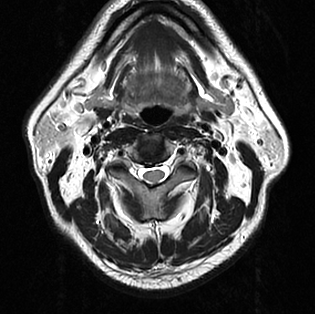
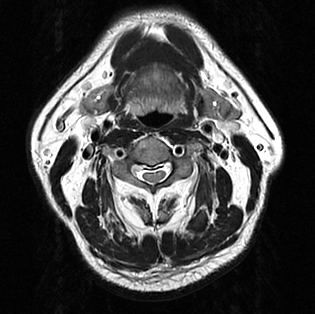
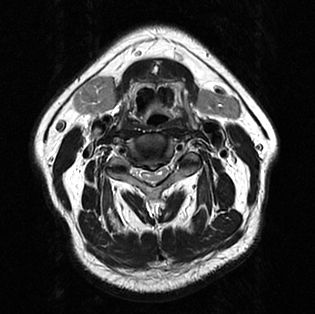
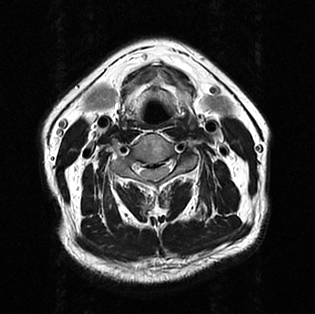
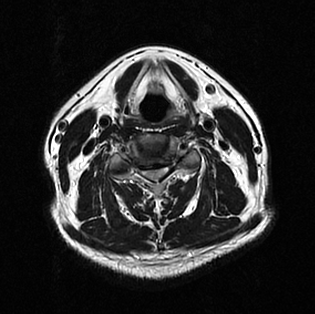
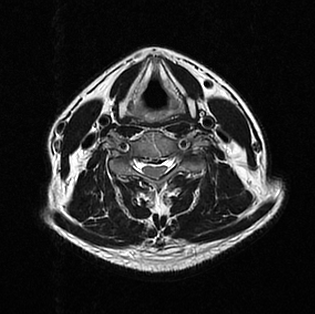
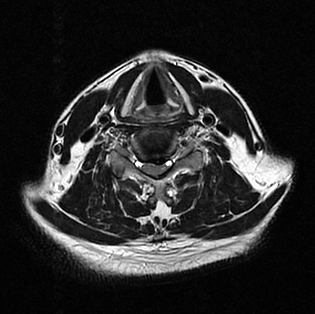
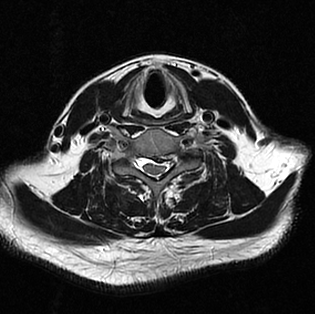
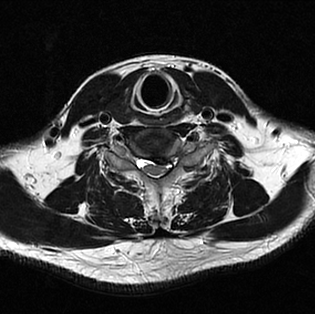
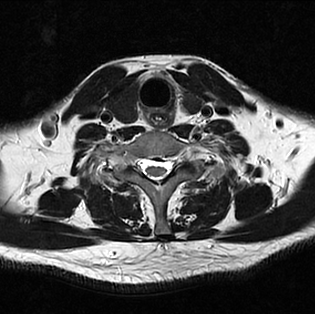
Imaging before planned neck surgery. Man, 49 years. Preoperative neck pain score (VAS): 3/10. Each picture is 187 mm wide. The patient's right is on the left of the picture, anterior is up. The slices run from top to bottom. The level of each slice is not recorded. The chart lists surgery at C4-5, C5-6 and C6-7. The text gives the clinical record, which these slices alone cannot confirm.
This is a transverse T2 MRI of the neck. Clinical diagnosis: cervical spondylotic myeloradiculopathy. The patient went on to anterior cervical corpectomy and fusion.